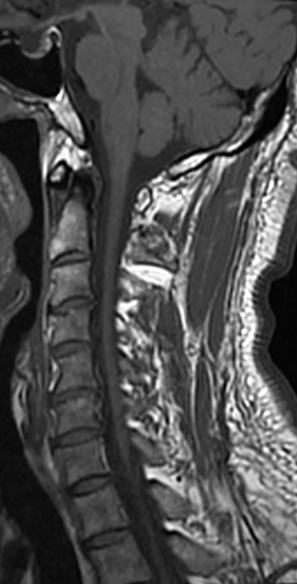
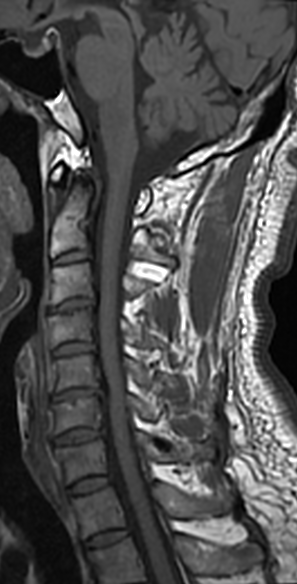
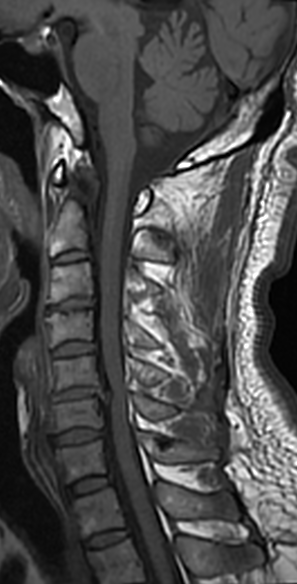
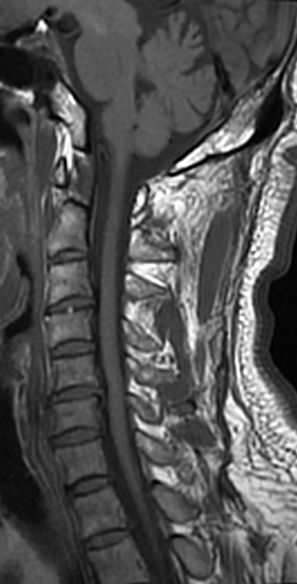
Images 1 to 4: sagittal T1 MRI.
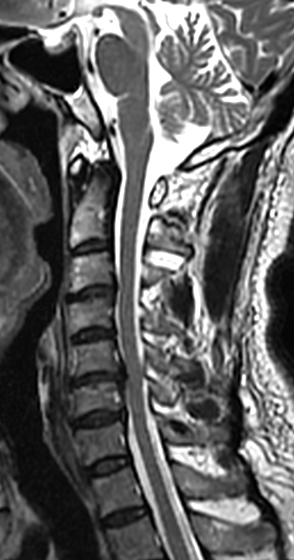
Image 5: sagittal T2-weighted MRI.
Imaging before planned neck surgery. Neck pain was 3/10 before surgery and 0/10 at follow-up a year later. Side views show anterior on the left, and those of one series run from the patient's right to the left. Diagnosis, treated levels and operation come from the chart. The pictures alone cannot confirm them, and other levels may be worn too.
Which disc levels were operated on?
C5/C6.
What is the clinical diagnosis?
Spondylosis of the cervical spine.
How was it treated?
The patient went on to anterior cervical discectomy and fusion at C5/C6.